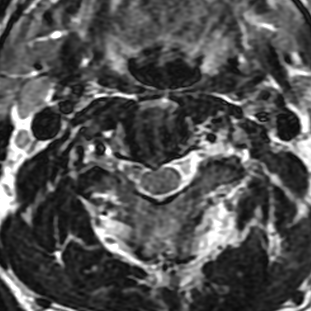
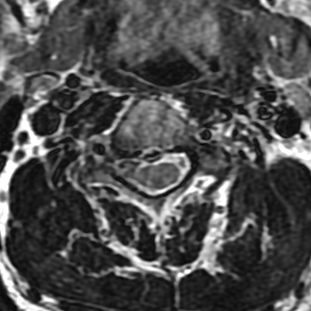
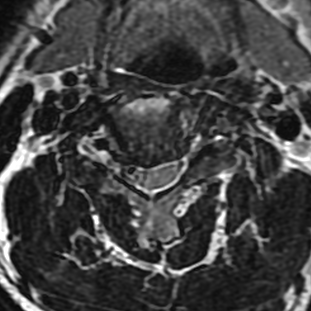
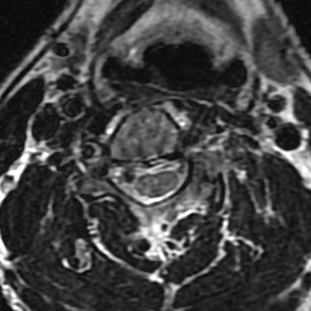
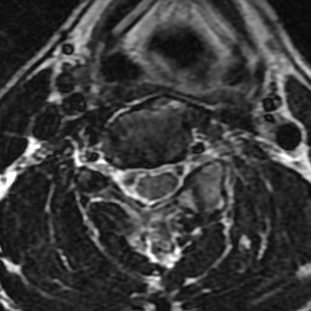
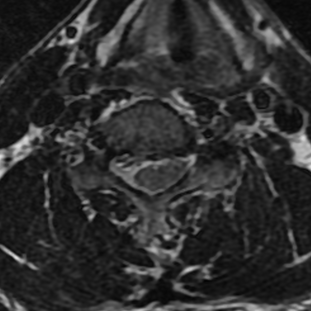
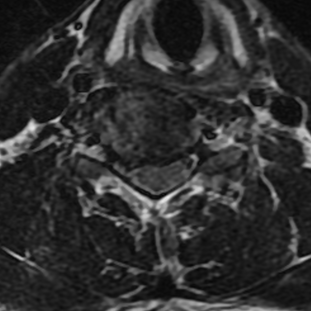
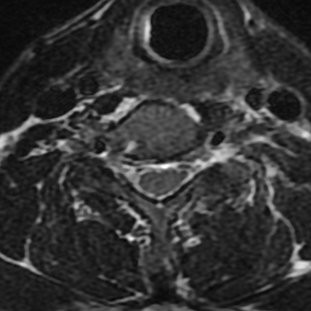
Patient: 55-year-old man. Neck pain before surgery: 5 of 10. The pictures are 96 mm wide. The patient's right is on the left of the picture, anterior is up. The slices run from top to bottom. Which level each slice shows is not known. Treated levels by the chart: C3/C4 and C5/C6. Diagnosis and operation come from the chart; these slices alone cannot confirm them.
{"study": "transverse T2 MRI", "clinical_diagnosis": "spondylosis of the cervical spine", "operation": "anterior cervical discectomy and fusion"}